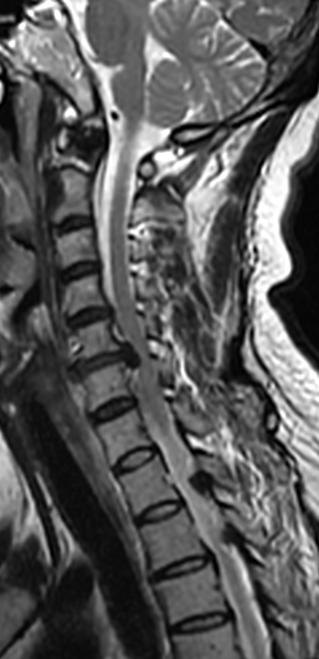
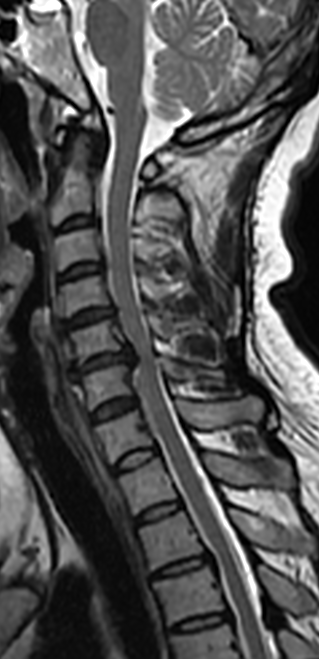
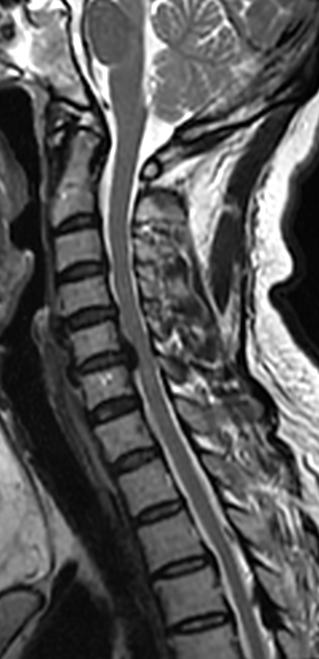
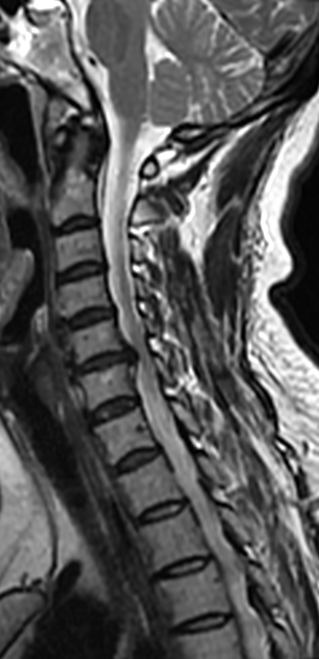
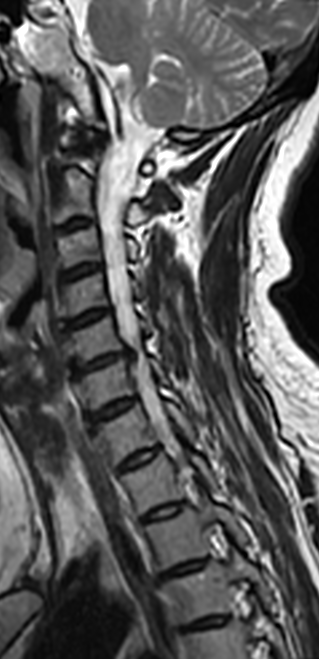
Images 1 to 5: sagittal T2 MRI.
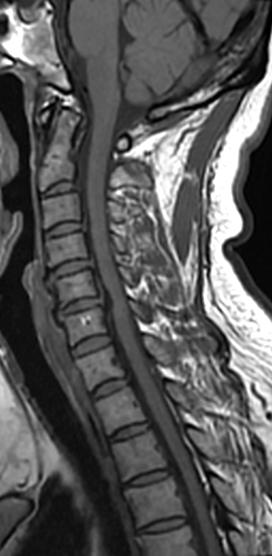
Image 6: sagittal T1-weighted MRI.
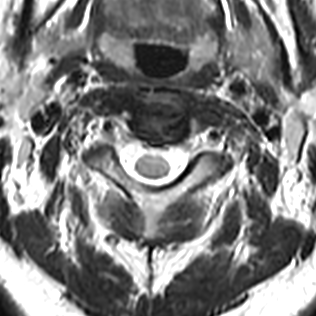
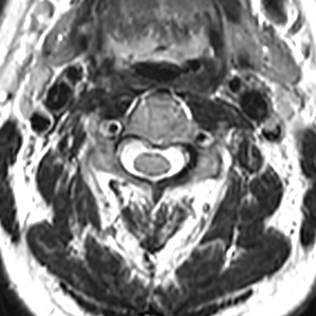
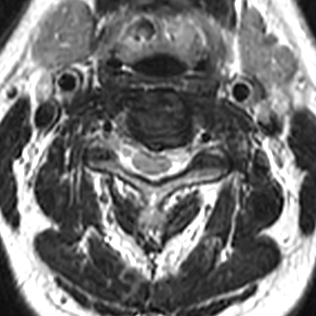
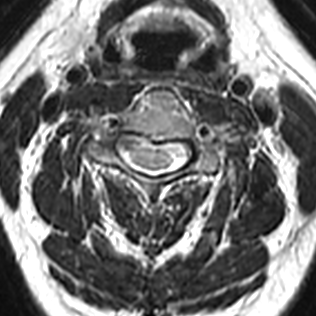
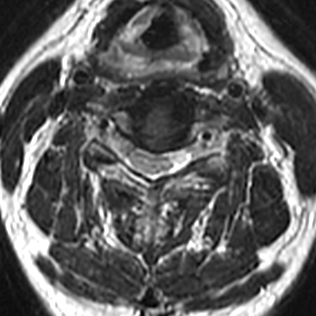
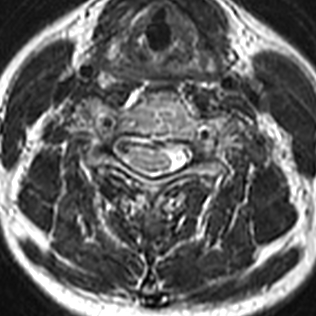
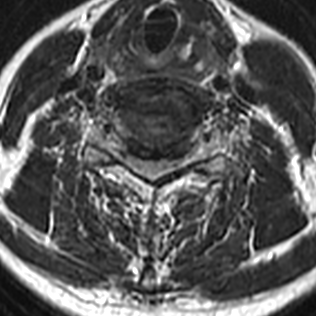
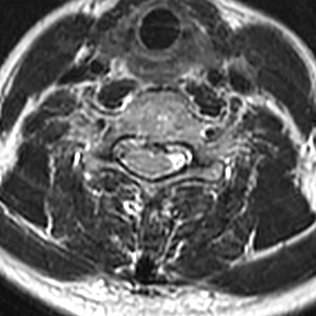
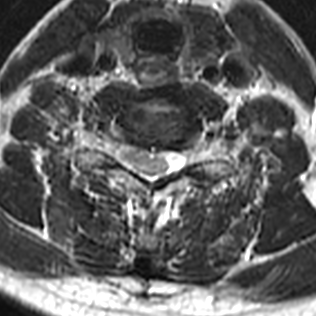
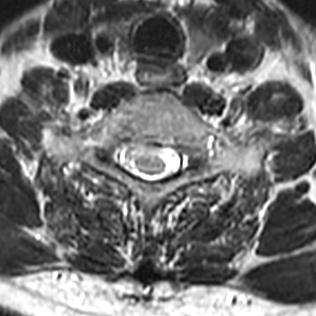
Images 7 to 16: transverse T2 MRI.
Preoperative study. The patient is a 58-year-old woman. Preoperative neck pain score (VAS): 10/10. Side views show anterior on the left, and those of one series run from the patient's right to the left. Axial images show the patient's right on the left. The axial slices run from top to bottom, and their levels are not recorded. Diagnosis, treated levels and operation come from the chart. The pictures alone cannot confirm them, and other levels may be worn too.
The clinical diagnosis was symptomatic cervical spondylosis. One disc level was treated: C5/C6. Treatment: anterior cervical discectomy and fusion, C5/C6.